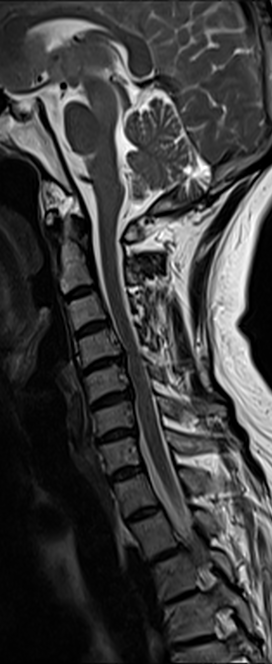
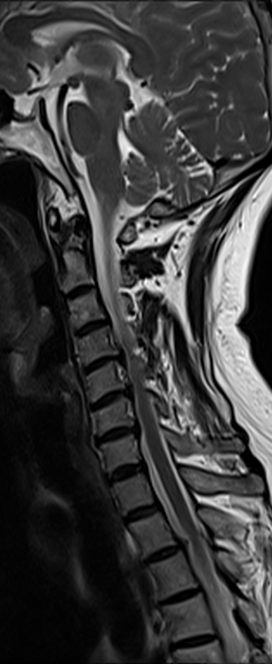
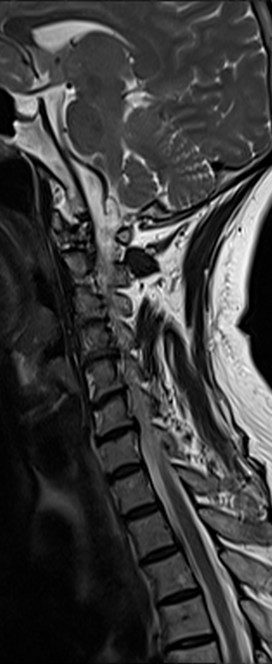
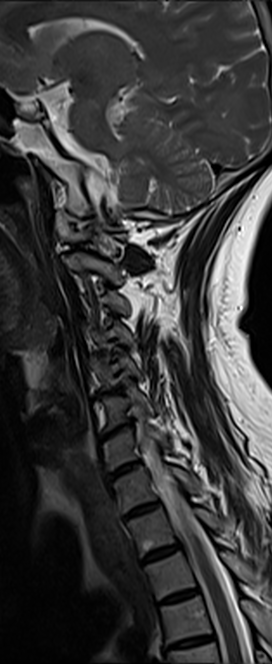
Images 1 to 4: sagittal T2-weighted MRI.
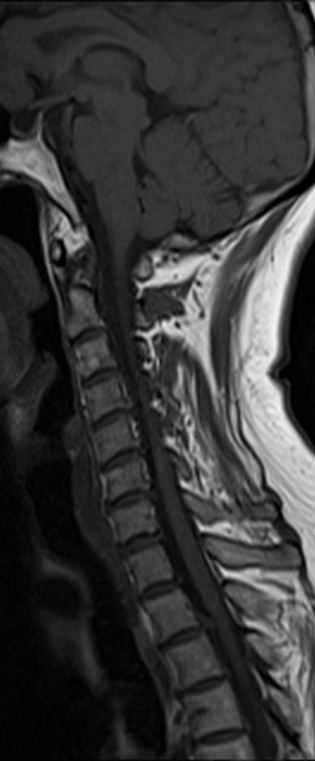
Image 5: T1-weighted MRI in the sagittal plane.
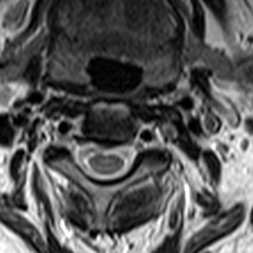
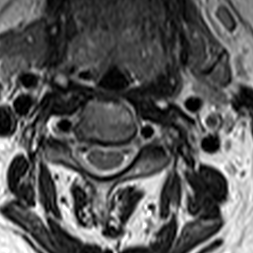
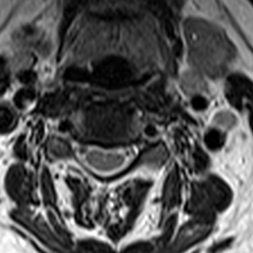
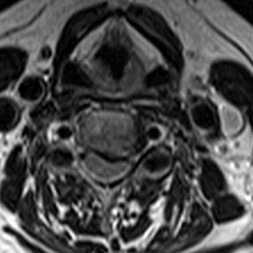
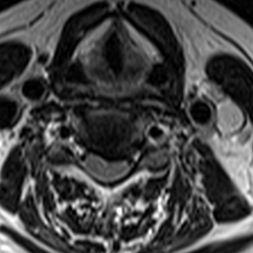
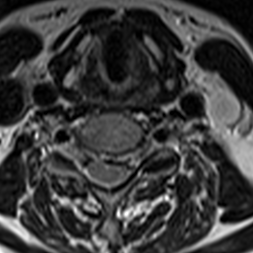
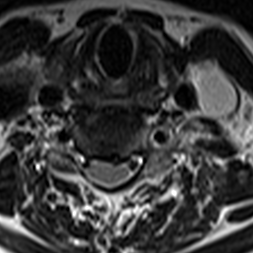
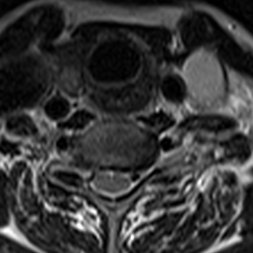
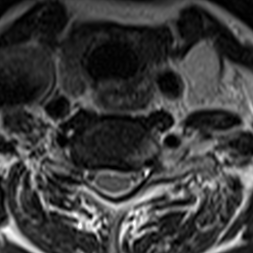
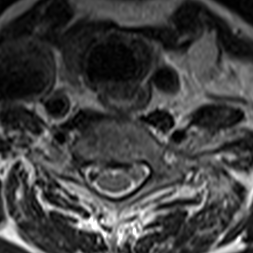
Images 6 to 15: transverse T2 MRI.
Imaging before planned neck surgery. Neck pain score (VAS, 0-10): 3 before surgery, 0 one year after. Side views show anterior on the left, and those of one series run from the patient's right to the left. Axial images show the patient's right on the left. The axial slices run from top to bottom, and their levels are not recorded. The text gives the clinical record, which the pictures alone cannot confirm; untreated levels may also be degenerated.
The clinical diagnosis was spondylosis of the cervical spine. The levels chosen for surgery are C4/C5 and C5/C6.